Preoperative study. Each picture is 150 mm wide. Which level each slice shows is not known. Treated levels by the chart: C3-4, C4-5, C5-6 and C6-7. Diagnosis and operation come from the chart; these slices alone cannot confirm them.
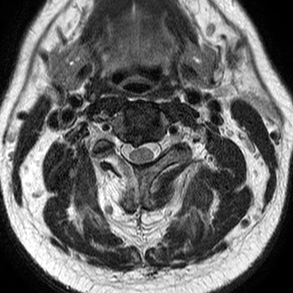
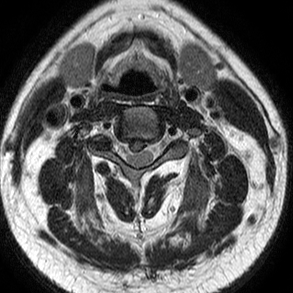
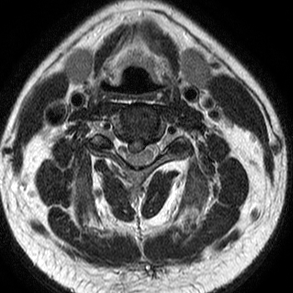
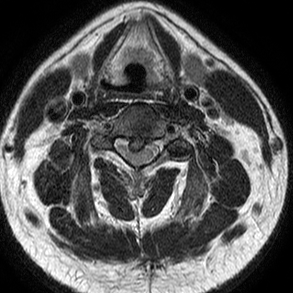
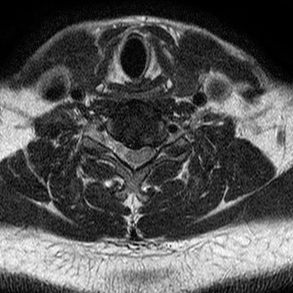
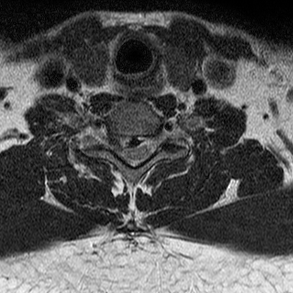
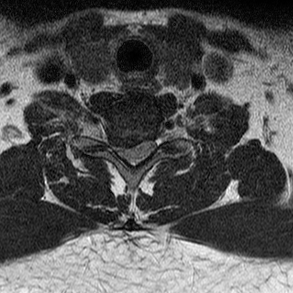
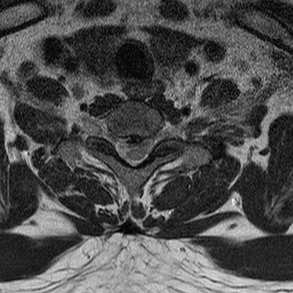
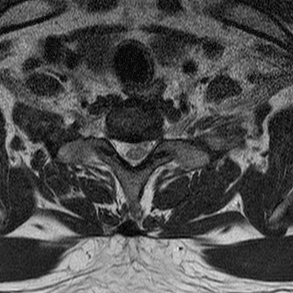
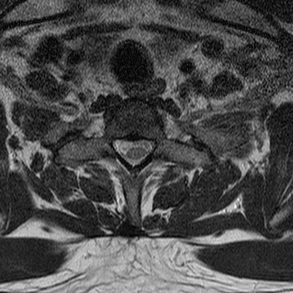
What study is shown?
Cervical spine, transverse T2 MRI.
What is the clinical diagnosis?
Cervical spondylosis.
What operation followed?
Treatment: anterior discectomy and fusion.